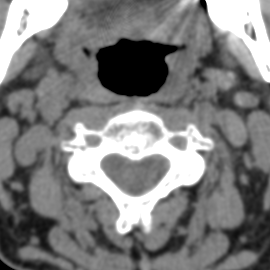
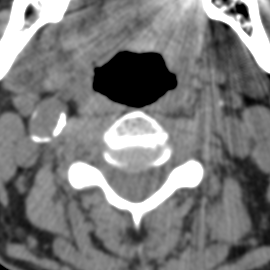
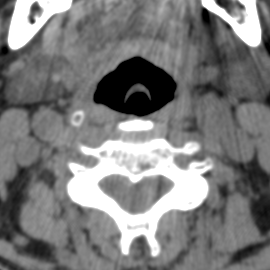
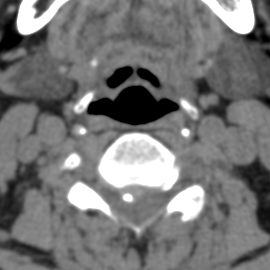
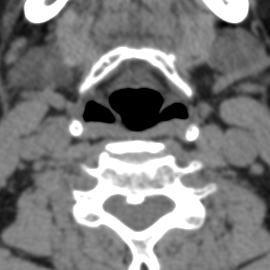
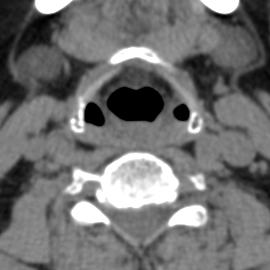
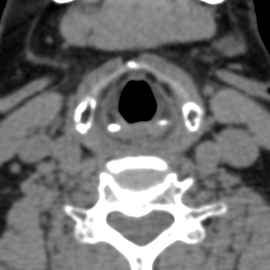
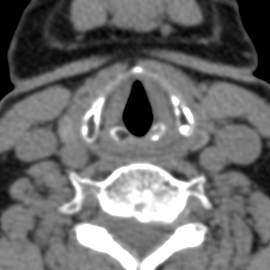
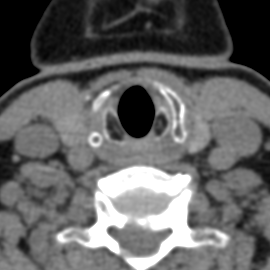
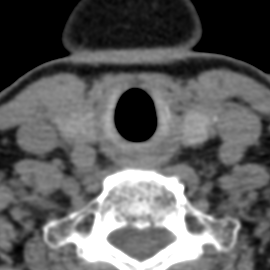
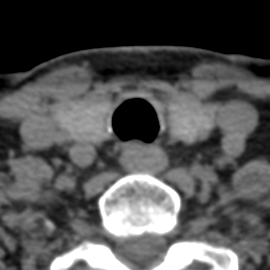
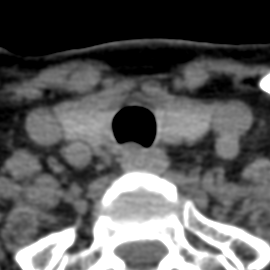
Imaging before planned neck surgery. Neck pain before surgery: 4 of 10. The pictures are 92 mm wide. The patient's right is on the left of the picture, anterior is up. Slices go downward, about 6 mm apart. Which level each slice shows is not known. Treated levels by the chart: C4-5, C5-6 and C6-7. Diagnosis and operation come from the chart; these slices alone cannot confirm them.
- This is an axial CT of the neck.
- Diagnosis: symptomatic cervical spondylosis.
- Surgery was anterior cervical discectomy and fusion (ACDF).